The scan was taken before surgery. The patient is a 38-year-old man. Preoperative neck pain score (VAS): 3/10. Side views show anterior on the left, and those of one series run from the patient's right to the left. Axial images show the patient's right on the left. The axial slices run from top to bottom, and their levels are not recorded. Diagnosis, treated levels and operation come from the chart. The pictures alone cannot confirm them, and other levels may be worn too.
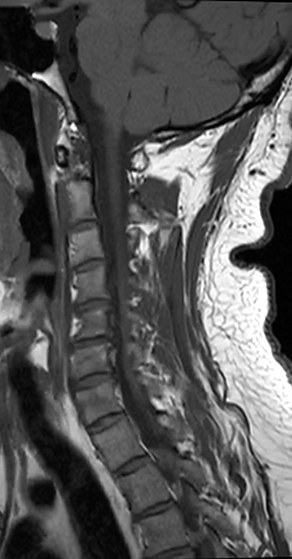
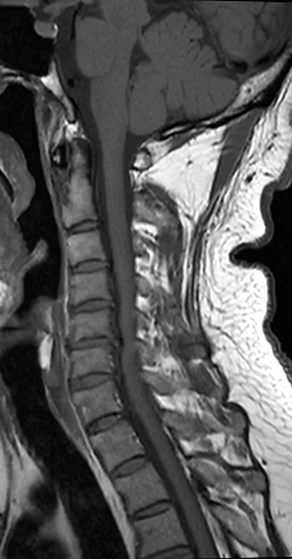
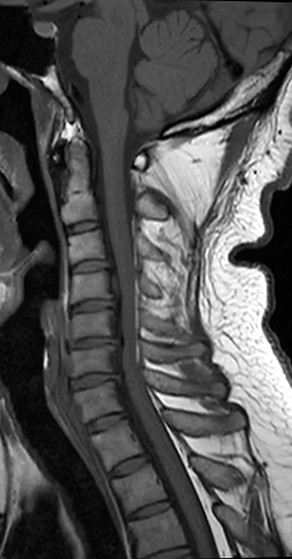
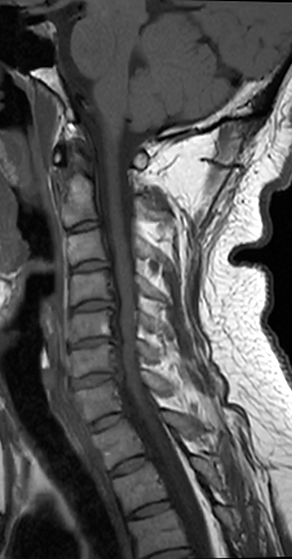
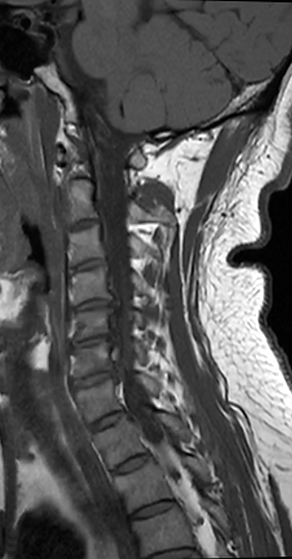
Images 1 to 5: sagittal T1-weighted MRI.
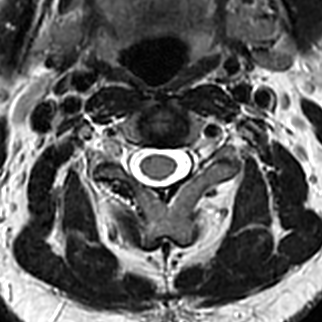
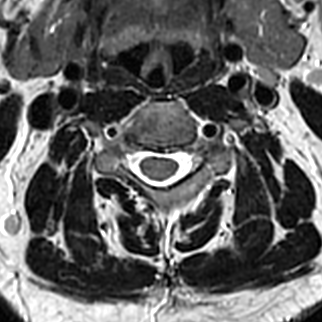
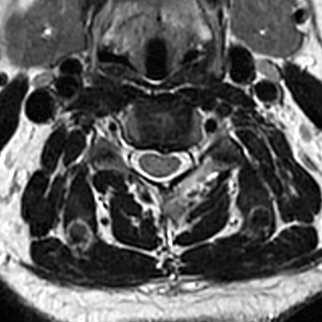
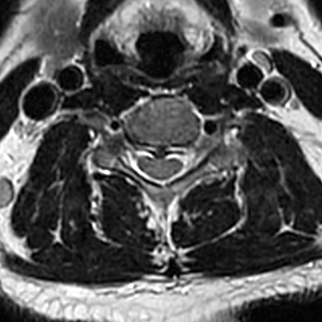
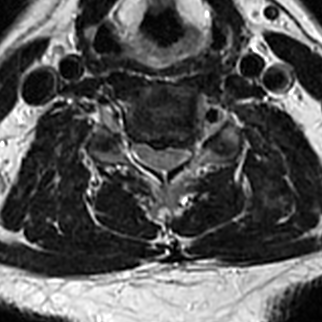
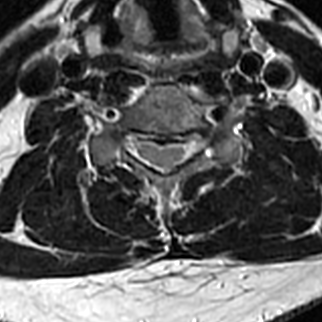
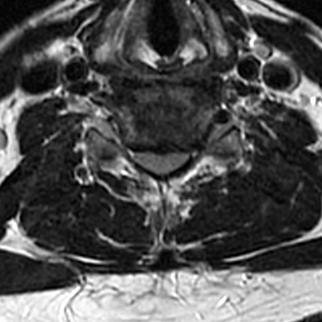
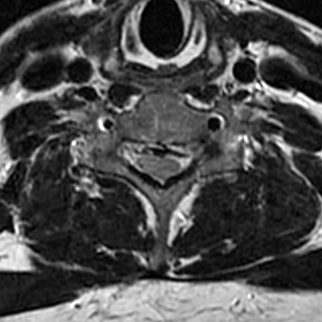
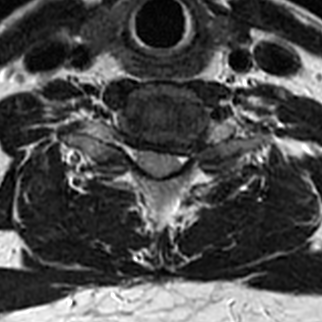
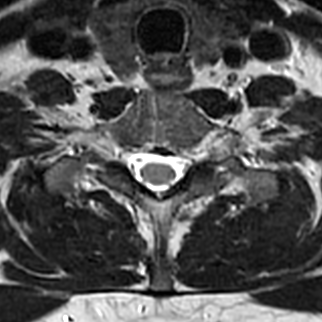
Images 6 to 15: T2-weighted MRI in the axial plane.
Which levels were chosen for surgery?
C4/C5, C5/C6 and C6/C7.
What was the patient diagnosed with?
Cervical spondylosis with both myelopathy and radiculopathy.
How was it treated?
Treatment: anterior cervical discectomy and fusion, C4/C5, C5/C6 and C6/C7.